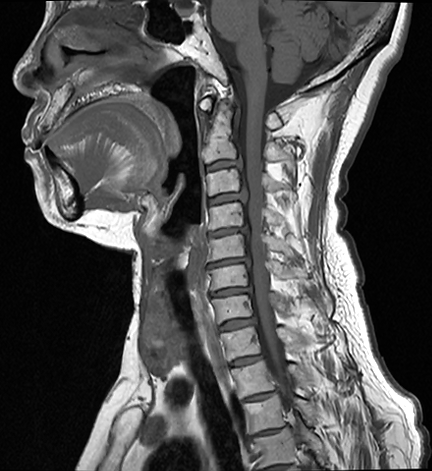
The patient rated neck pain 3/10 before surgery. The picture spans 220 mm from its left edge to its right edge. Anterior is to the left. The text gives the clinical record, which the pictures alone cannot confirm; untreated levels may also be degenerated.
Study: This is a sagittal T1 MRI of the neck.
The clinical diagnosis was symptomatic cervical spondylosis. The levels chosen for surgery are C4/C5 and C5/C6. The patient went on to anterior cervical discectomy and fusion (ACDF) at C4/C5 and C5/C6.